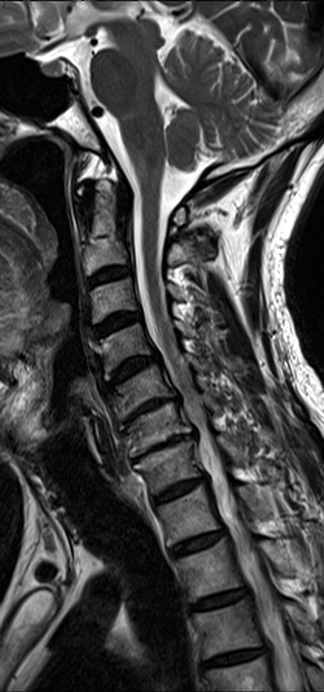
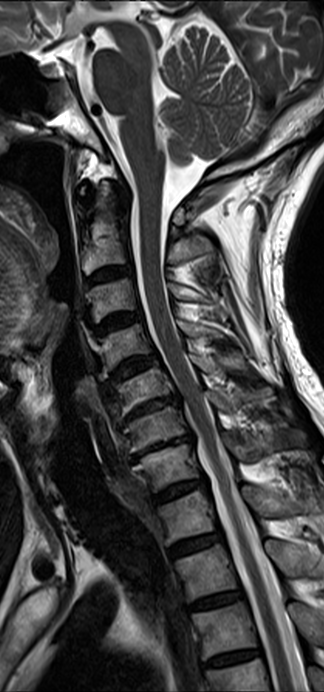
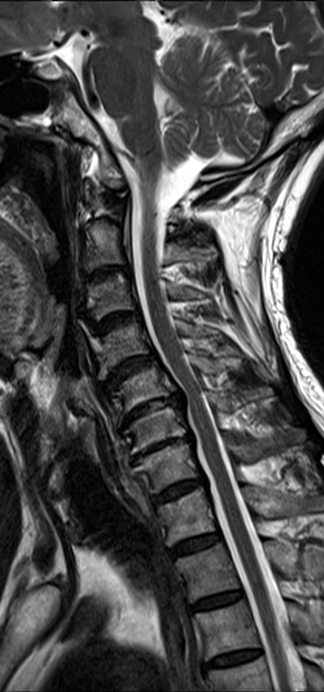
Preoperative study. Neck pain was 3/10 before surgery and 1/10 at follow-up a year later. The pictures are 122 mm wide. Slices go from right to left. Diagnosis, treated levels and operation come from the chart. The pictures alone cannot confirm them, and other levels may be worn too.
This is a T2-weighted MRI in the sagittal plane of the neck. Diagnosis: symptomatic cervical spondylosis. The levels chosen for surgery are C4-5 and C5-6. Treatment: anterior cervical corpectomy and fusion of C5 (C4-5 and C5-6).